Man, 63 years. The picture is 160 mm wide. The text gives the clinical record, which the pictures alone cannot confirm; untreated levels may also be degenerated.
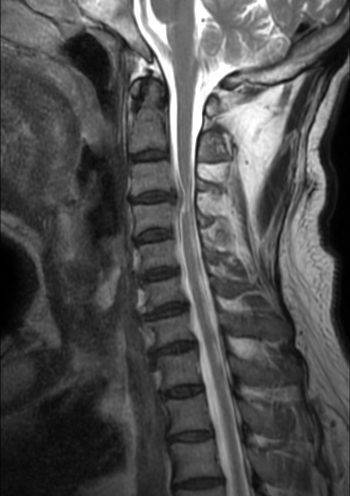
{"study": "sagittal T2 MRI", "clinical_diagnosis": "symptomatic cervical spondylosis", "levels": ["C3-4"], "operation": "ACDF"}